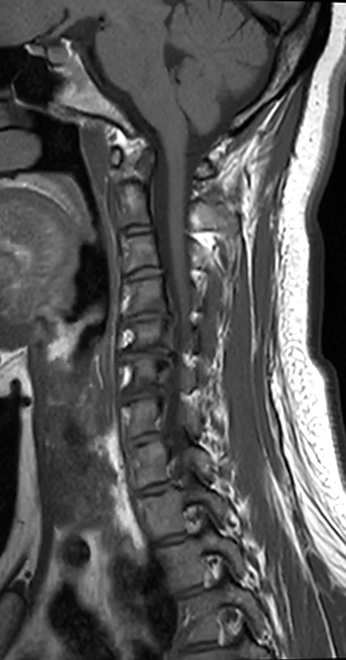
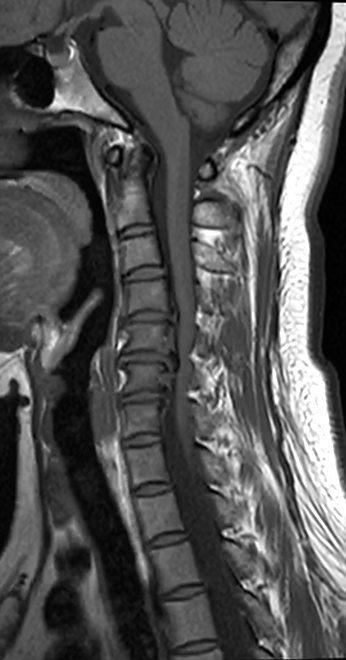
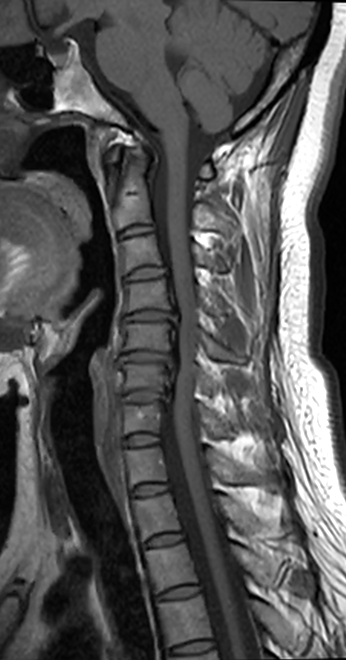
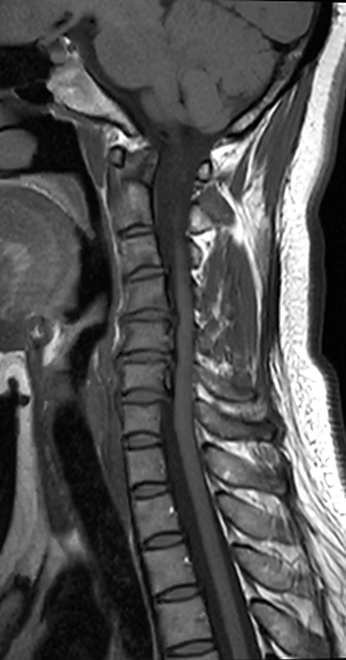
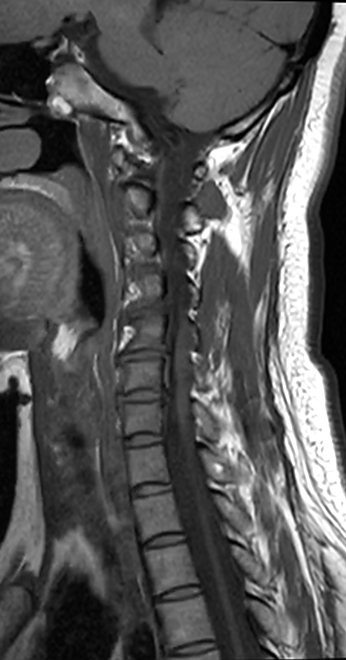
Images 1 to 5: sagittal T1-weighted MRI.
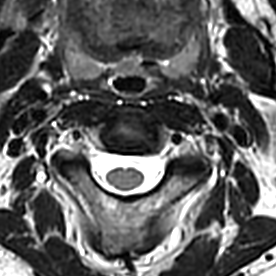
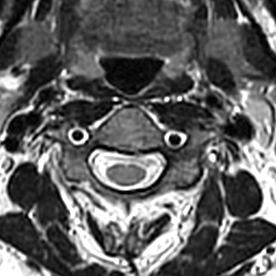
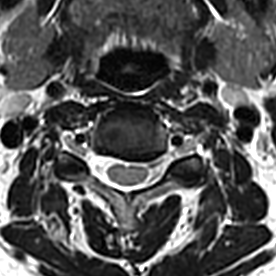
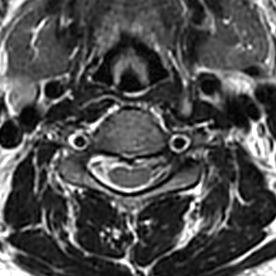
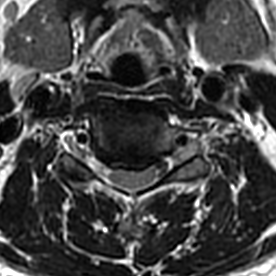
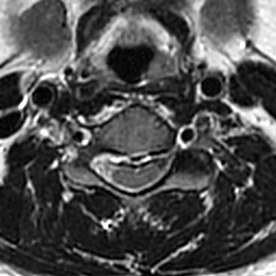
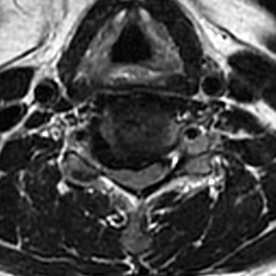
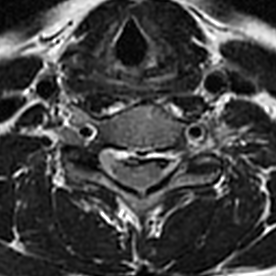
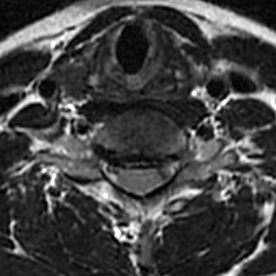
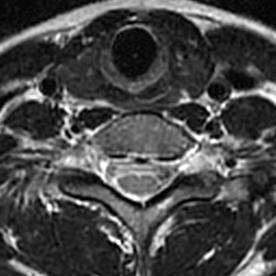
Images 6 to 15: axial T2-weighted MRI.
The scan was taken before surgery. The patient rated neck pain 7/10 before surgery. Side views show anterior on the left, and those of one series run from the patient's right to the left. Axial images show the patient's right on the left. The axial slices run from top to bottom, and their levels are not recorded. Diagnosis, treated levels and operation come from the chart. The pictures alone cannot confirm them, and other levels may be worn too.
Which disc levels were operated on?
C4-C5, C5-C6 and C6-C7.
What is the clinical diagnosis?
Symptomatic cervical spondylosis.
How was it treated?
The patient went on to hybrid anterior surgery combining discectomy and corpectomy with fusion at C4-C5, C5-C6 and C6-C7.